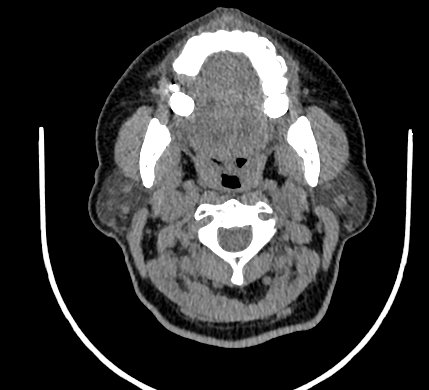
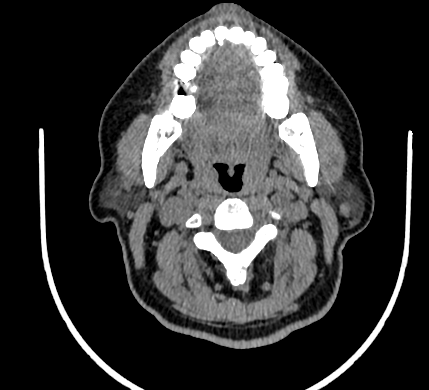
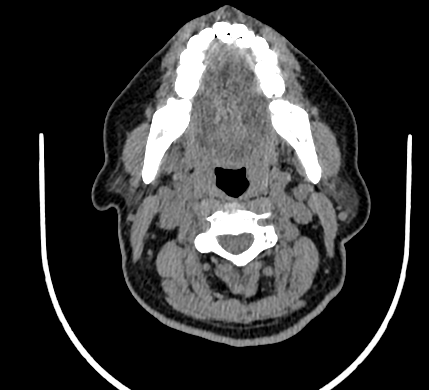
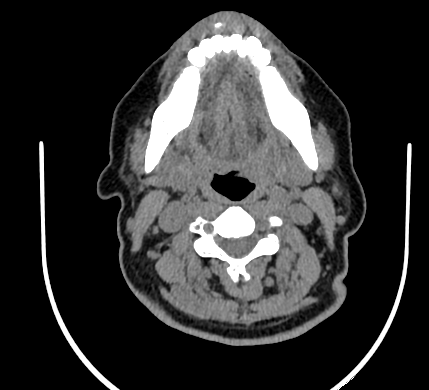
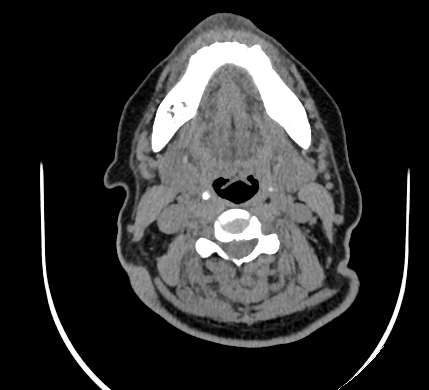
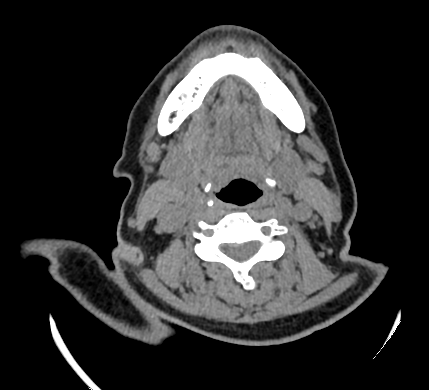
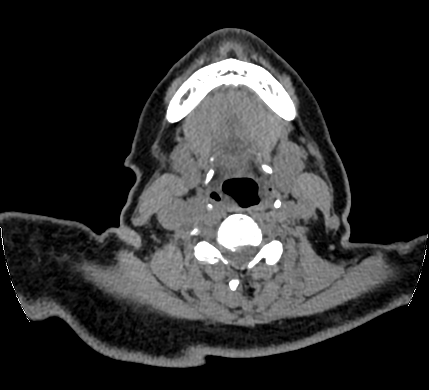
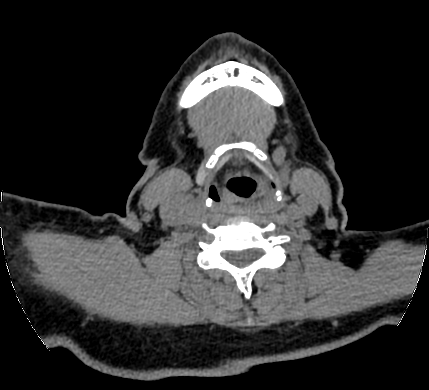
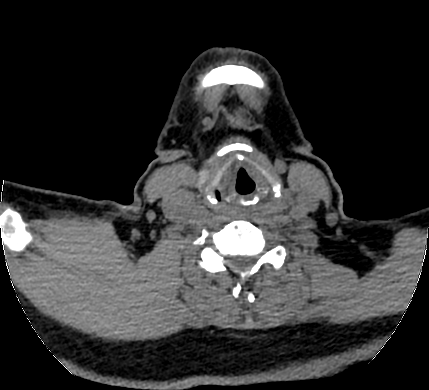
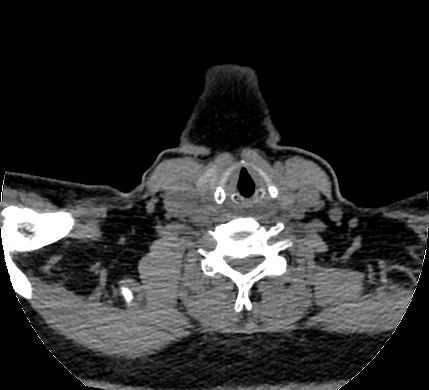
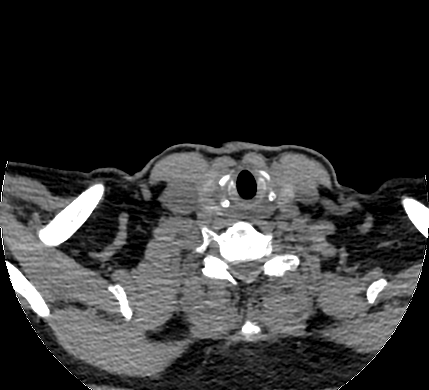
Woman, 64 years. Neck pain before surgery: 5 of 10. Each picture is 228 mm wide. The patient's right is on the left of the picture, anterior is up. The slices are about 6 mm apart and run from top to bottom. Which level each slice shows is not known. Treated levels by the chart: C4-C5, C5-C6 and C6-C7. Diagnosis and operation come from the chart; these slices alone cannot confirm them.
Study: Cervical spine, transverse CT.
The patient has spondylosis of the cervical spine.